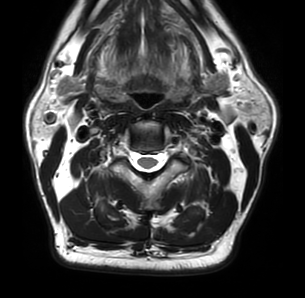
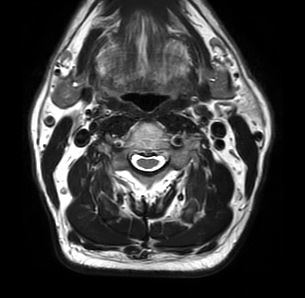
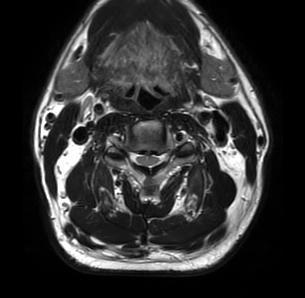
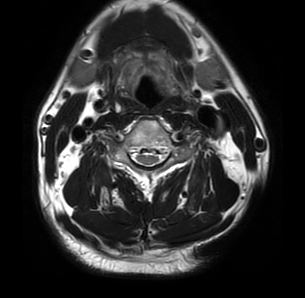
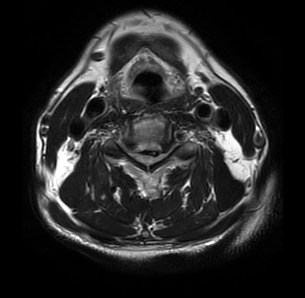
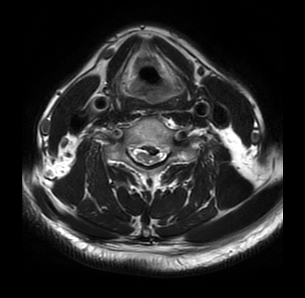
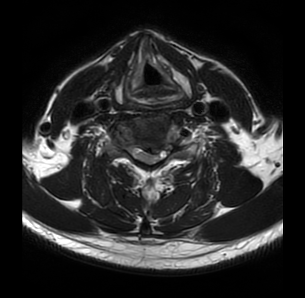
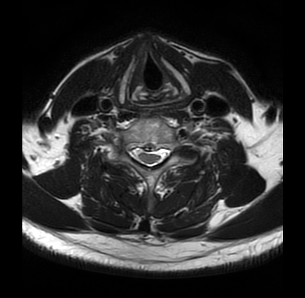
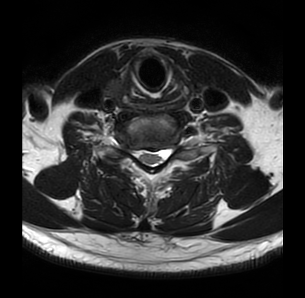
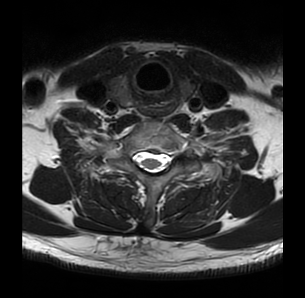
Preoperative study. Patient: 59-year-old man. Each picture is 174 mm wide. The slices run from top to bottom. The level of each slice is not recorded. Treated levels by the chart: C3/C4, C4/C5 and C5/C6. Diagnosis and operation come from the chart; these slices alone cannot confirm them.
T2-weighted MRI in the axial plane of the cervical spine. Clinical diagnosis: cervical spondylosis.